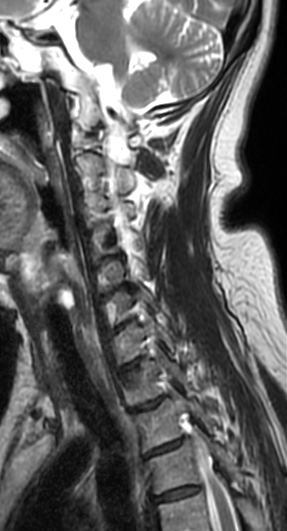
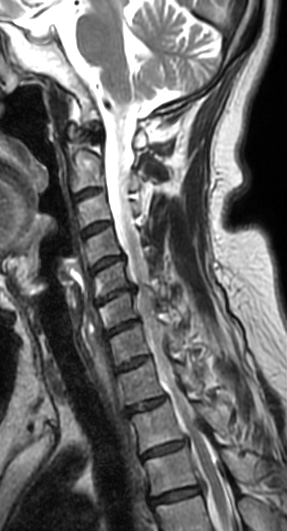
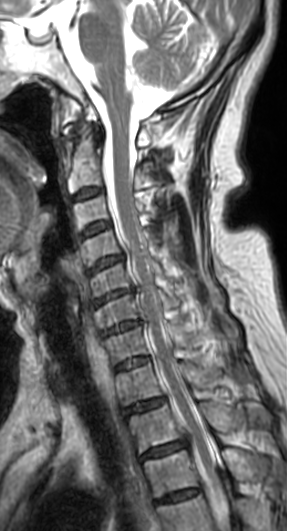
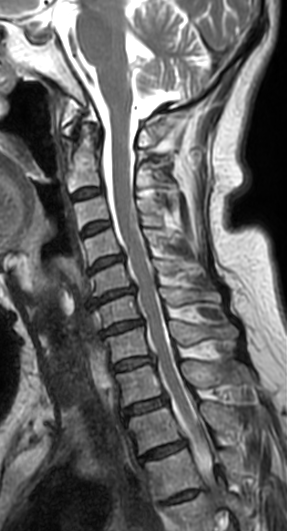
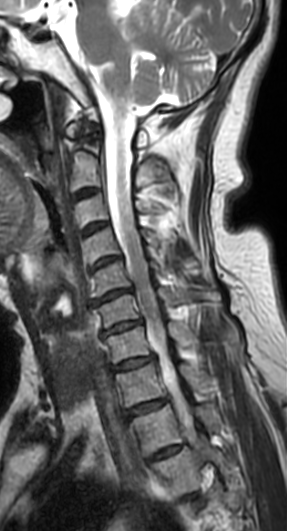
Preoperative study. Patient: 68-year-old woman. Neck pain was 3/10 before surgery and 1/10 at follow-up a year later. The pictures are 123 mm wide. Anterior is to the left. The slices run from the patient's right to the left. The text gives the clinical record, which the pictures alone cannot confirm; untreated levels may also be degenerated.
T2-weighted MRI in the sagittal plane of the cervical spine. Diagnosis: spondylosis of the cervical spine. Two disc levels were treated: C5-6 and C6-7. The patient went on to anterior cervical discectomy and fusion (ACDF) at C5-6 and C6-7.